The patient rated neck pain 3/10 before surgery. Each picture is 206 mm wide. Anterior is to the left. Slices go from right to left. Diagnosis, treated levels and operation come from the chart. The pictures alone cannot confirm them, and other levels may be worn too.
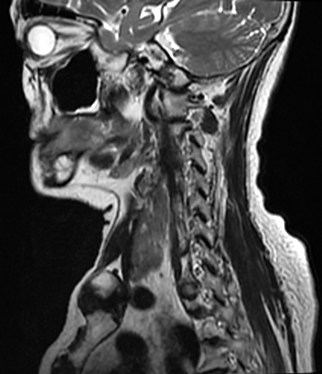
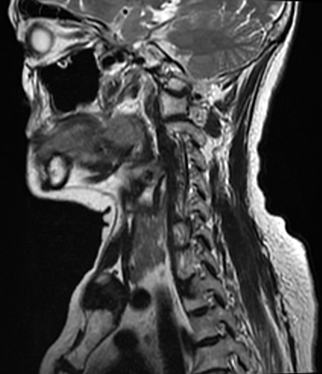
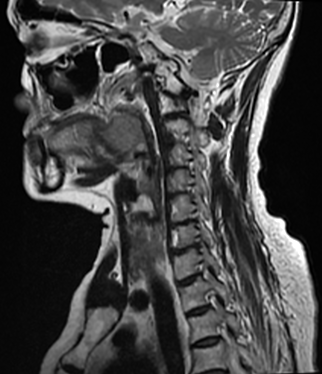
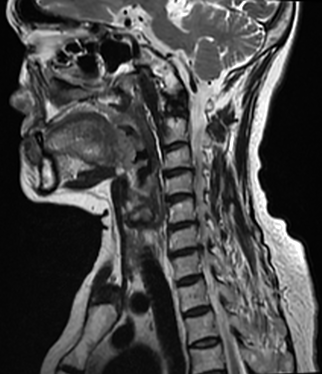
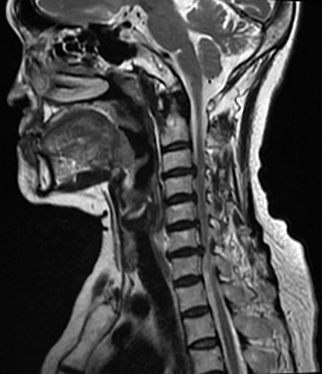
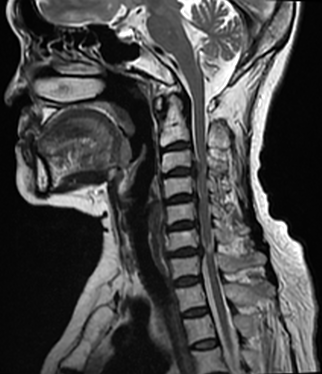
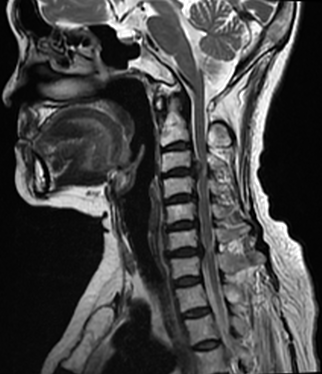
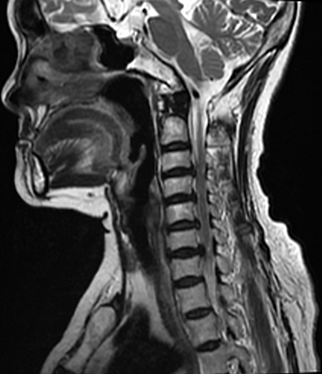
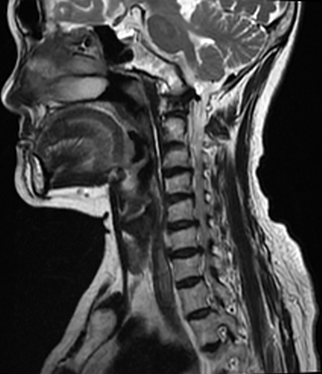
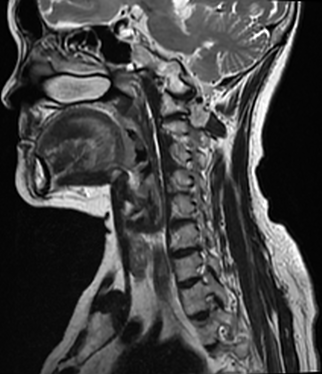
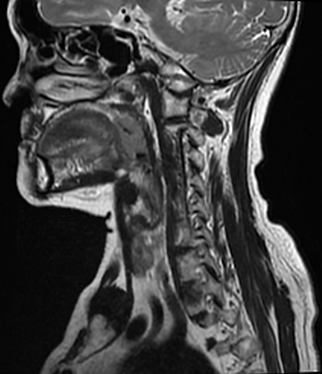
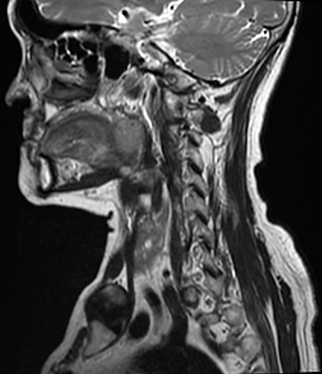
Study: T2-weighted MRI in the sagittal plane of the cervical spine.
The patient has spondylosis of the cervical spine. Surgery treated C3-C4 and C6-C7. Treatment: anterior cervical discectomy and fusion, C3-C4 and C6-C7.